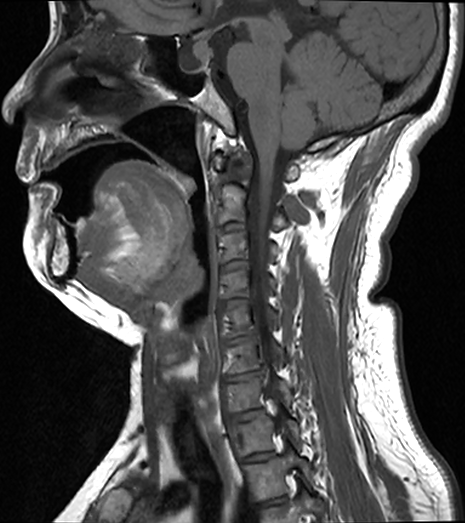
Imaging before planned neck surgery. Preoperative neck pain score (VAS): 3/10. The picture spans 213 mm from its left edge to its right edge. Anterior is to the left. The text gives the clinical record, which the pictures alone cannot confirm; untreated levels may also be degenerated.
Sagittal T1-weighted MRI of the cervical spine. The patient has cervical spondylosis. The levels chosen for surgery are C5-6 and C6-7.